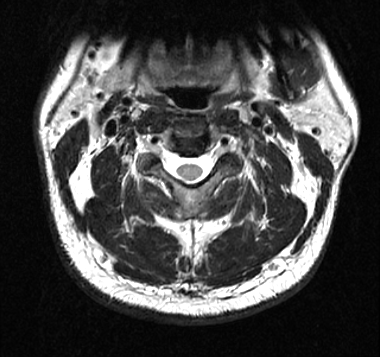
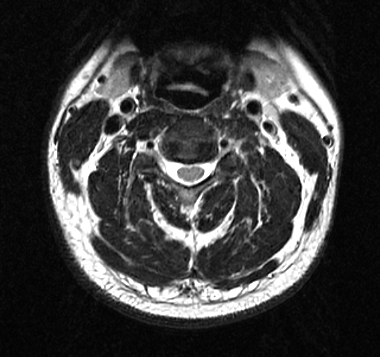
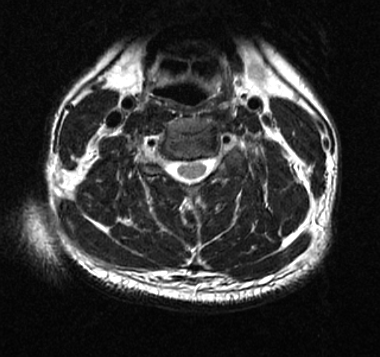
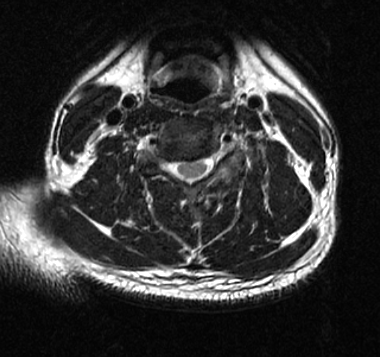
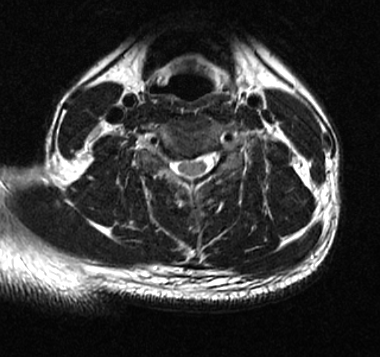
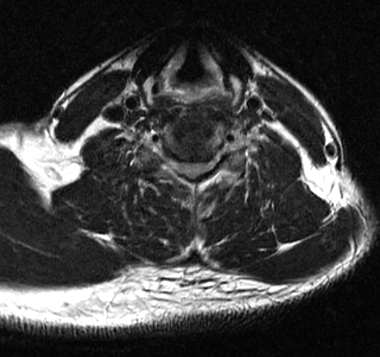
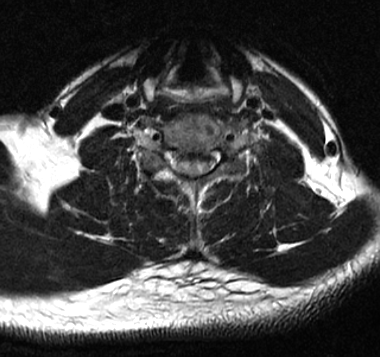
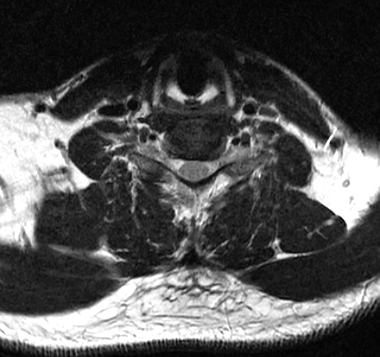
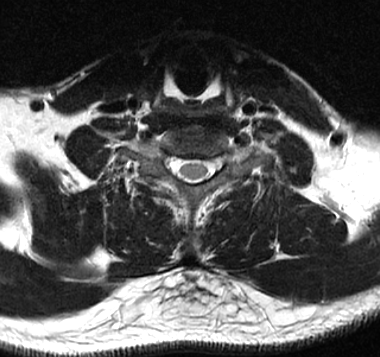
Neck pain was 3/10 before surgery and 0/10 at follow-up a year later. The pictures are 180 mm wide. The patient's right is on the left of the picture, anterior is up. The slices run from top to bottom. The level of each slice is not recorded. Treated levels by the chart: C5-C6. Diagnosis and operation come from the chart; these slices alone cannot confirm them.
{"study": "axial T2-weighted MRI", "clinical_diagnosis": "spondylosis of the cervical spine", "operation": "ACDF"}